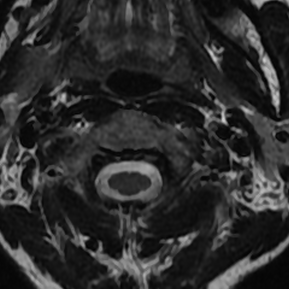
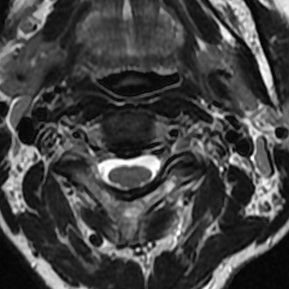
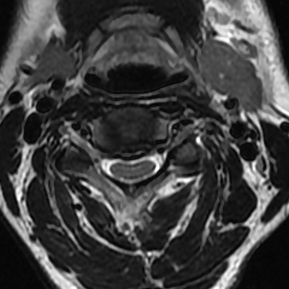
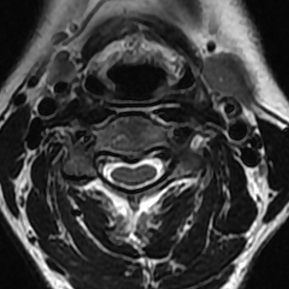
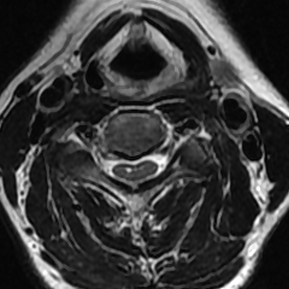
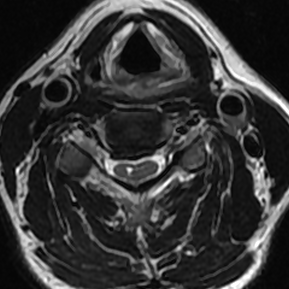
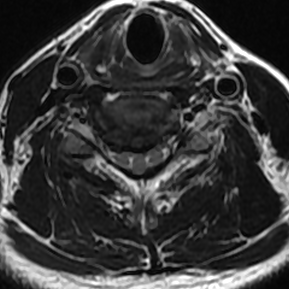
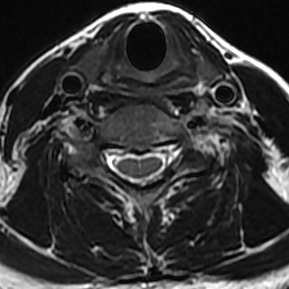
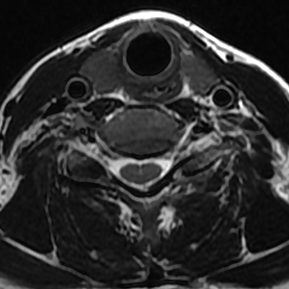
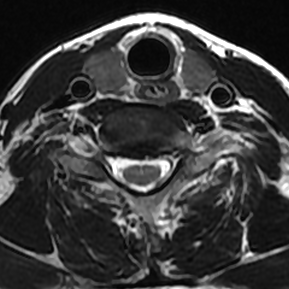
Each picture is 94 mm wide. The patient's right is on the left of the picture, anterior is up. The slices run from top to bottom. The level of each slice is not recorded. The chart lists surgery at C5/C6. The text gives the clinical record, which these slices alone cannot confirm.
Study: This is a T2-weighted MRI in the axial plane of the neck.
Diagnosis: spondylosis of the cervical spine. Surgery was anterior cervical discectomy and fusion.